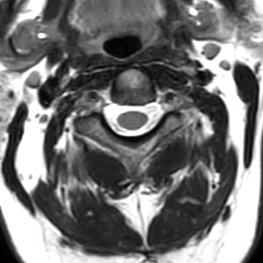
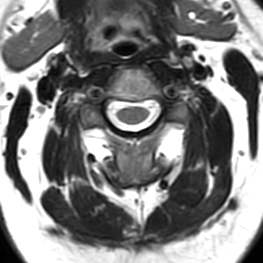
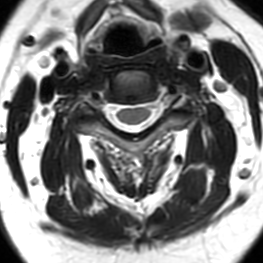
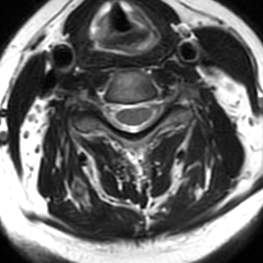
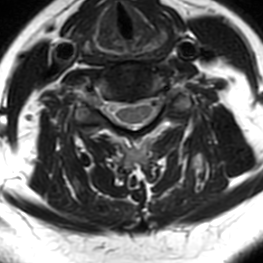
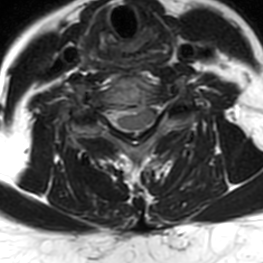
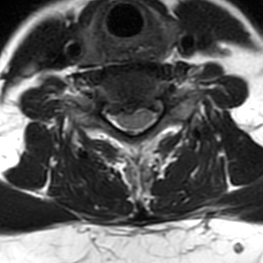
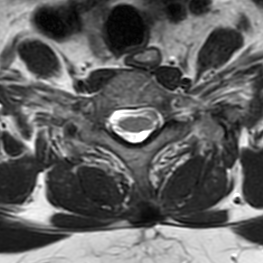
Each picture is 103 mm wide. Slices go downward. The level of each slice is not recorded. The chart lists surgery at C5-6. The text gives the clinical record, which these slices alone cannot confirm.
Study: Cervical spine, transverse T2 MRI.
The clinical diagnosis was symptomatic cervical spondylosis. Surgery was ACDF.